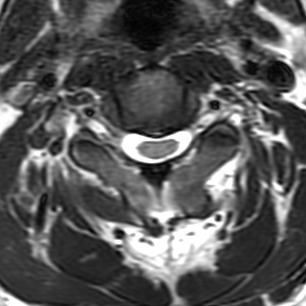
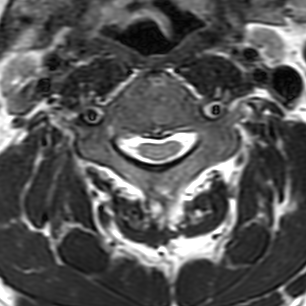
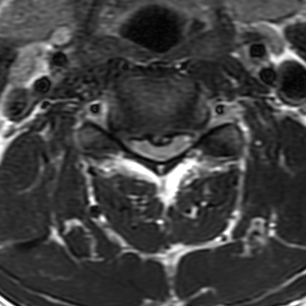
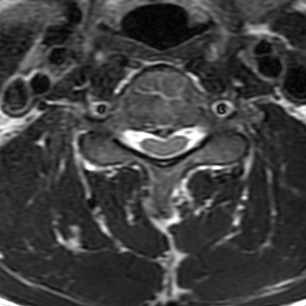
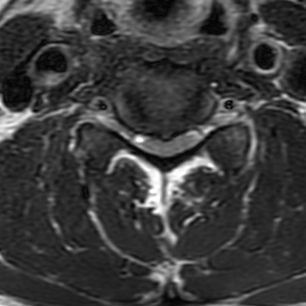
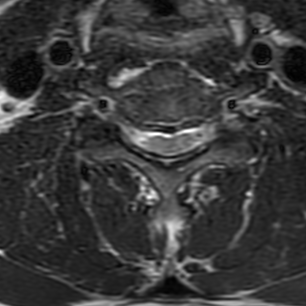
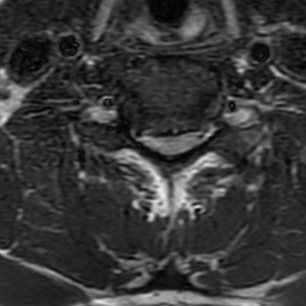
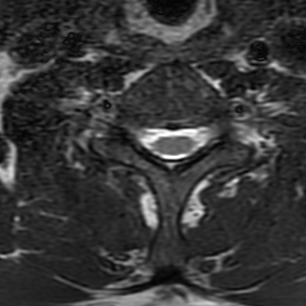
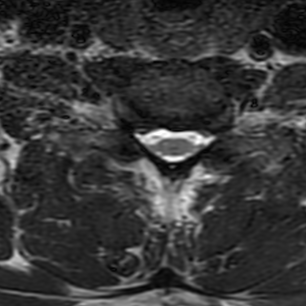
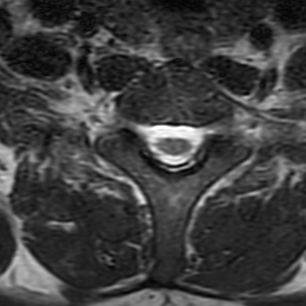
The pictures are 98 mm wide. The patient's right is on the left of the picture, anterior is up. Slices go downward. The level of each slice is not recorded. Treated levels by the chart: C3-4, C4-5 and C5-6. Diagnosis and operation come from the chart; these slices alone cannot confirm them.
- Axial T2-weighted MRI of the cervical spine.
- Clinical diagnosis: symptomatic cervical spondylosis.
- Treatment: anterior discectomy and fusion.